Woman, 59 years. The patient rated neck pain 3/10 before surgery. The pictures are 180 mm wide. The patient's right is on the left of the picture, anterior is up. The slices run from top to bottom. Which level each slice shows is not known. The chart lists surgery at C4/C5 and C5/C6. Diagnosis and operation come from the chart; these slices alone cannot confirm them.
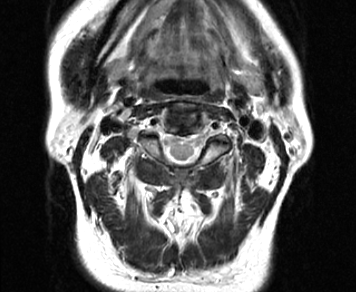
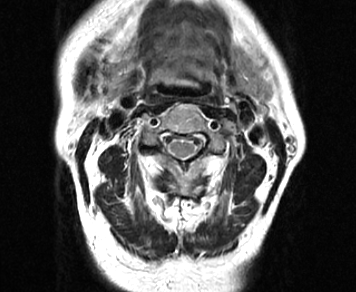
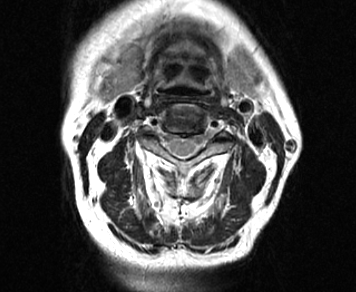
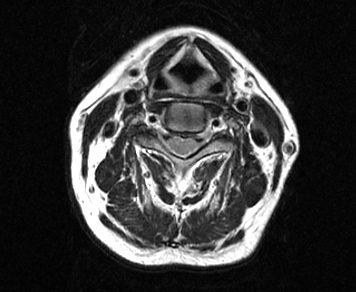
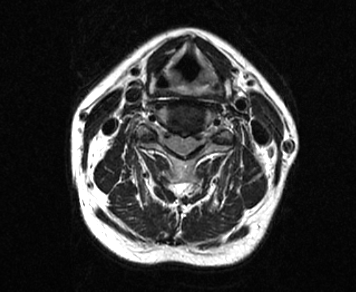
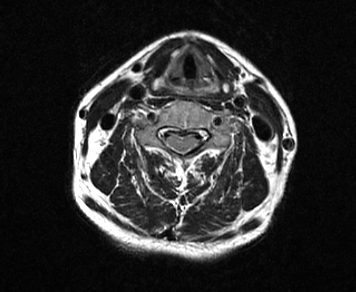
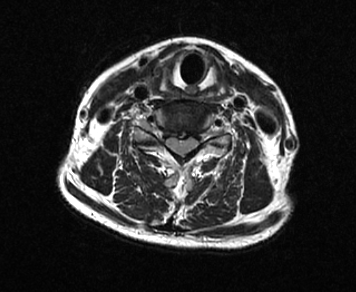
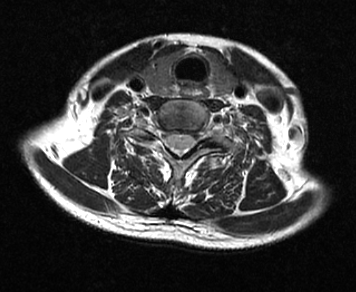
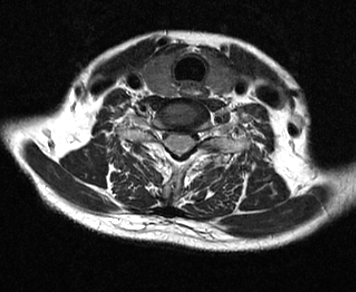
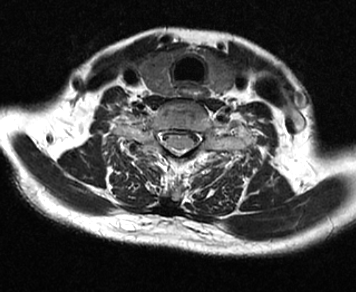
Study: This is an axial T2-weighted MRI of the neck.
The clinical diagnosis was cervical spondylosis. Surgery was anterior cervical discectomy and fusion (ACDF).